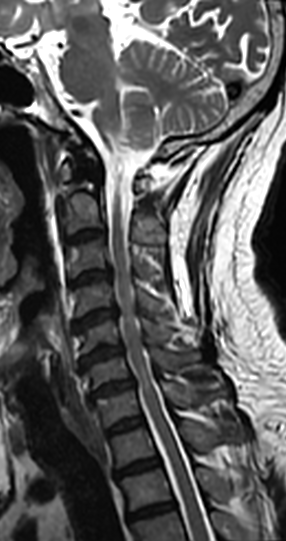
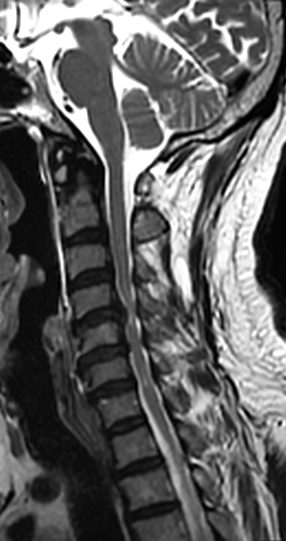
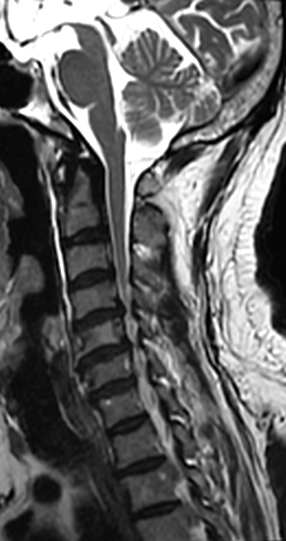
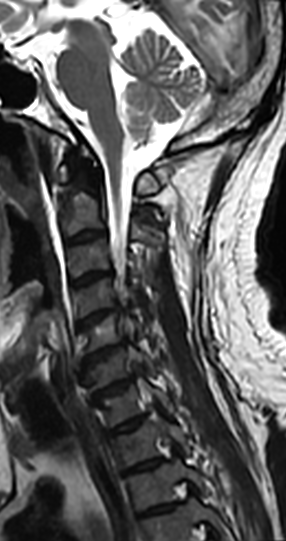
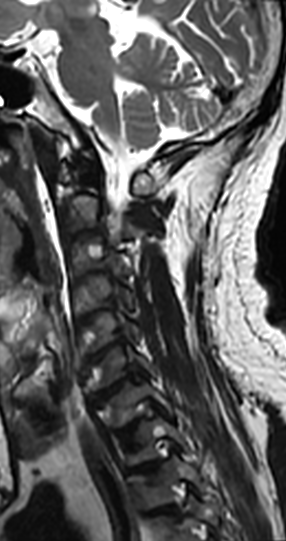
Images 1 to 5: sagittal T2 MRI.
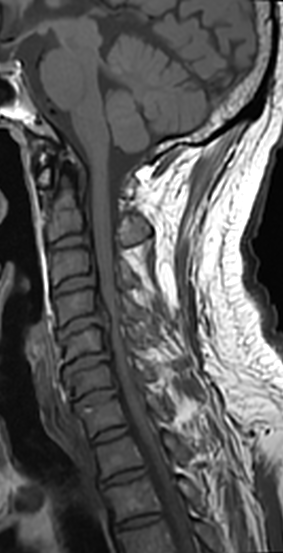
Image 6: T1-weighted MRI in the sagittal plane.
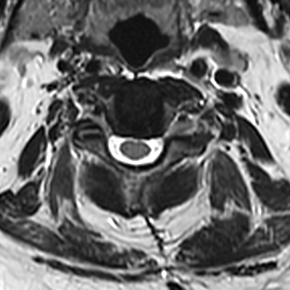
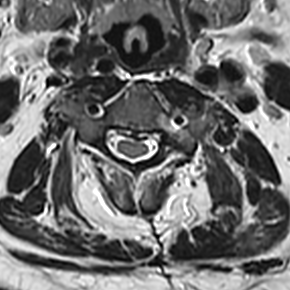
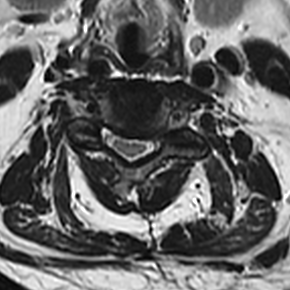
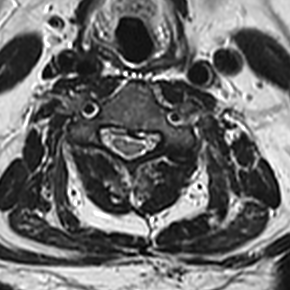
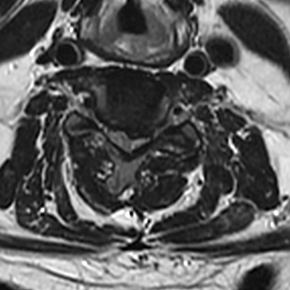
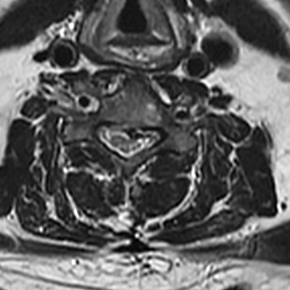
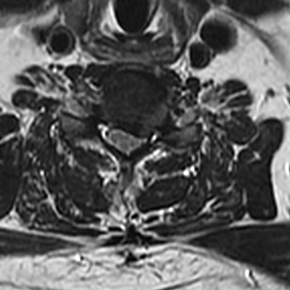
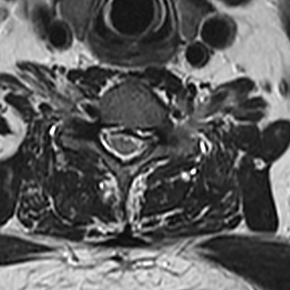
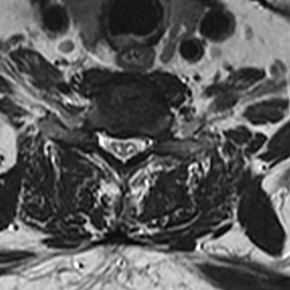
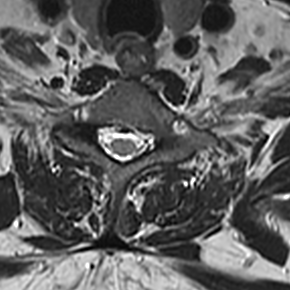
Images 7 to 16: transverse T2 MRI.
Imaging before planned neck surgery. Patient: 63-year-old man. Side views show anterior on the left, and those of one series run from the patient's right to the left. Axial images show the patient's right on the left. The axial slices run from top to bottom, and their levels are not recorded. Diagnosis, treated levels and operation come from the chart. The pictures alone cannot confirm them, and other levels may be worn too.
The patient has spondylosis of the cervical spine. The levels chosen for surgery are C4-5 and C5-6. Treatment: ACCF of C5 (C4-5 and C5-6).